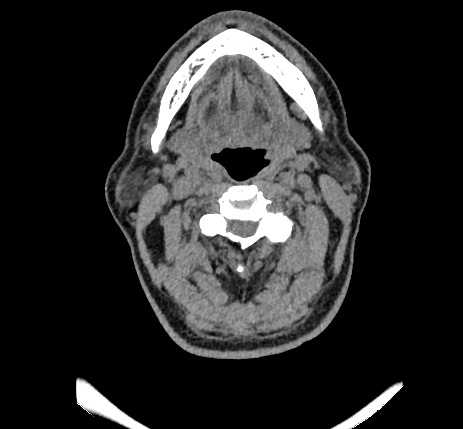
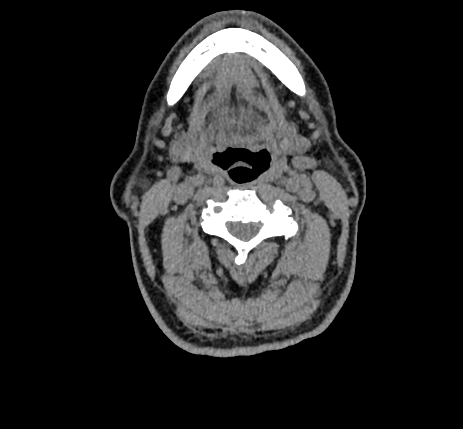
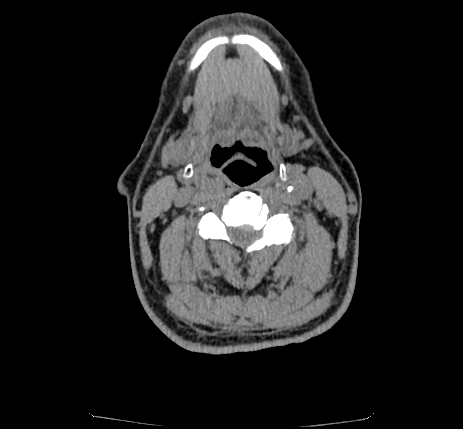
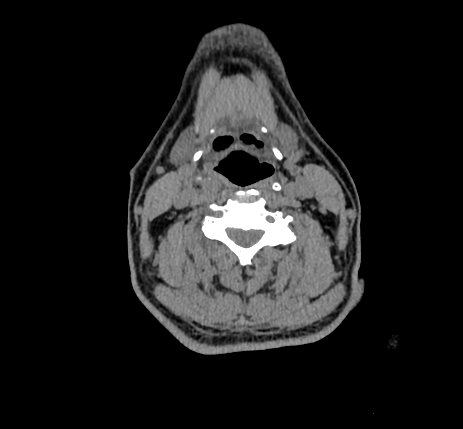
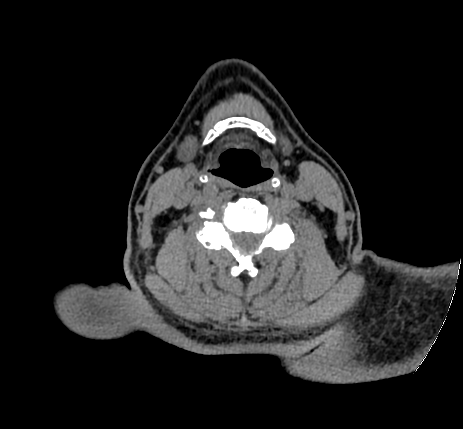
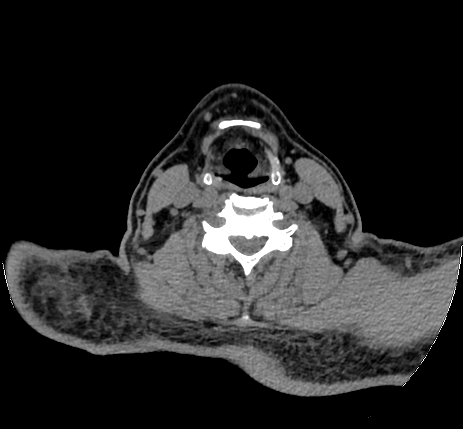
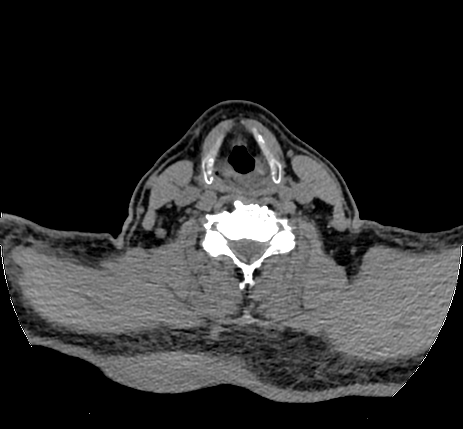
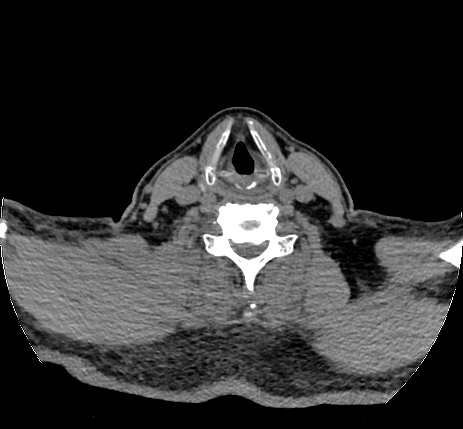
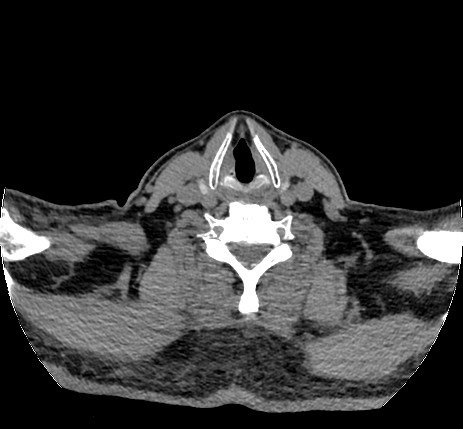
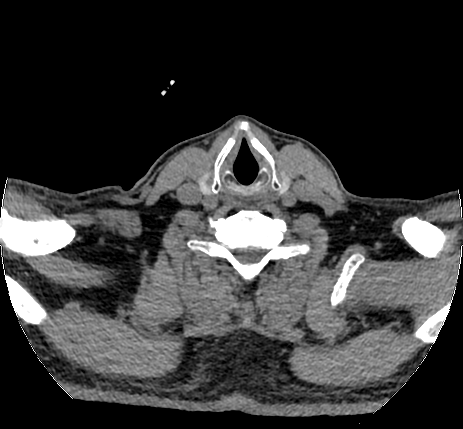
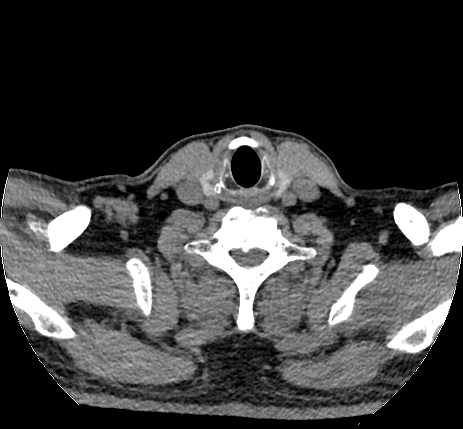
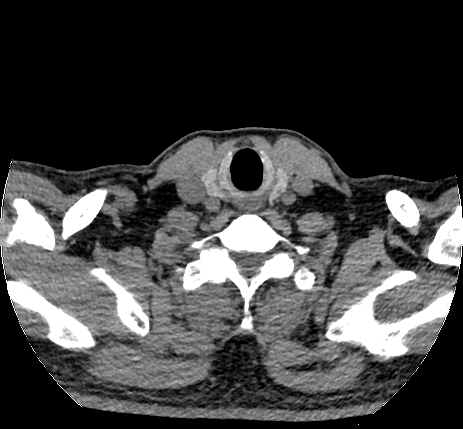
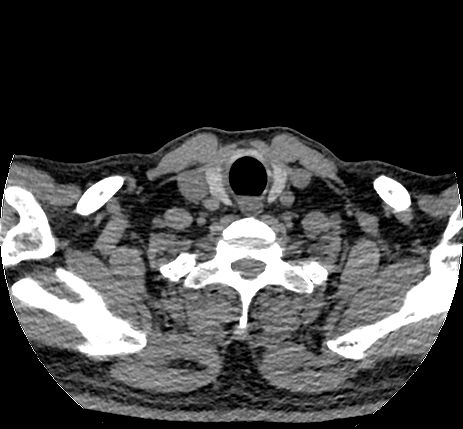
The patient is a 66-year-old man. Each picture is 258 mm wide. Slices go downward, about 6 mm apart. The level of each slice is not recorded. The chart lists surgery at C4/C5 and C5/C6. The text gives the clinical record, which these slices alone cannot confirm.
Cervical spine, axial CT. Diagnosis: cervical spondylosis.